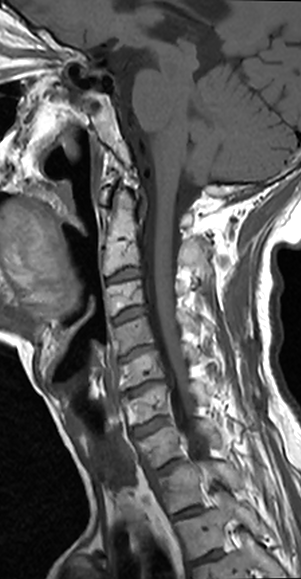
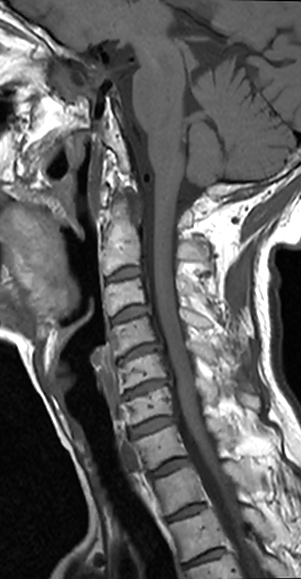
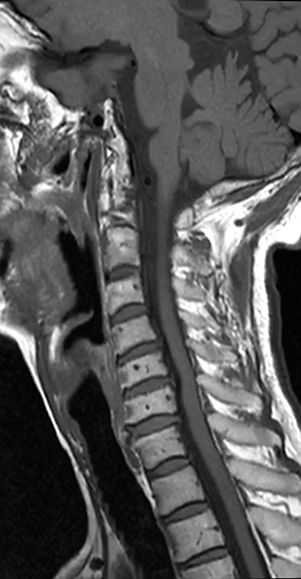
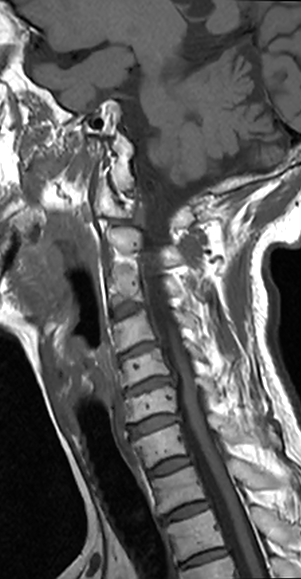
Images 1 to 4: T1-weighted MRI in the sagittal plane.
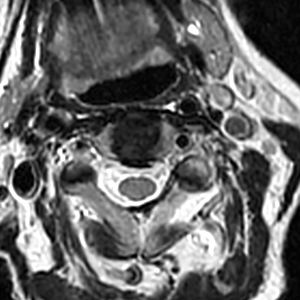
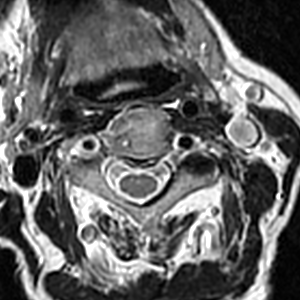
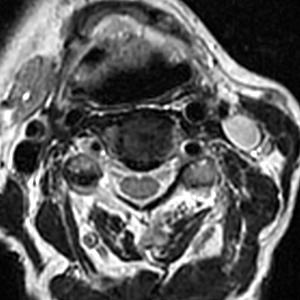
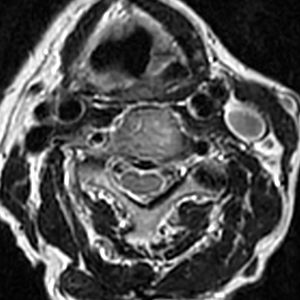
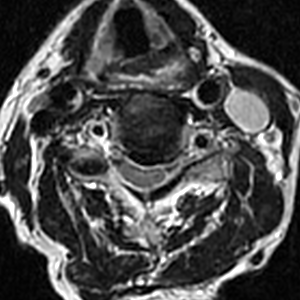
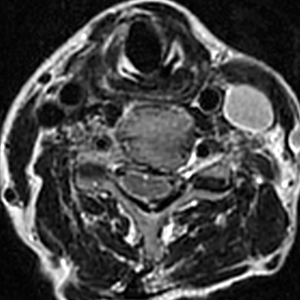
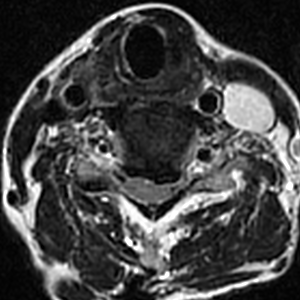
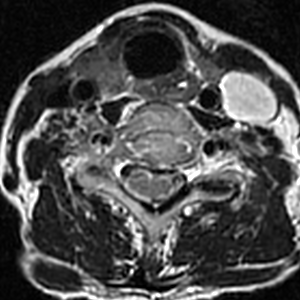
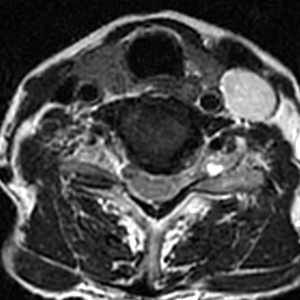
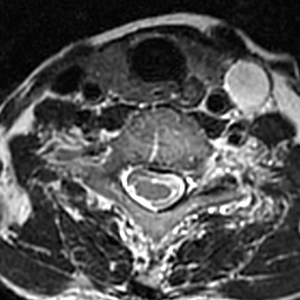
Images 5 to 14: axial T2-weighted MRI.
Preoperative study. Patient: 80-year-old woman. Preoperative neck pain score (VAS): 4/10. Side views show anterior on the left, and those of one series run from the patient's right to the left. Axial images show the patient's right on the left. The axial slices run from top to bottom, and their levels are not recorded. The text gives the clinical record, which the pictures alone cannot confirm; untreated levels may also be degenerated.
- Clinical diagnosis: symptomatic cervical spondylosis.
- The treated level is C5-6.
- Surgery was anterior cervical discectomy and fusion (ACDF) at C5-6.